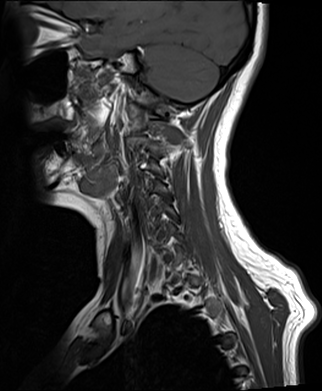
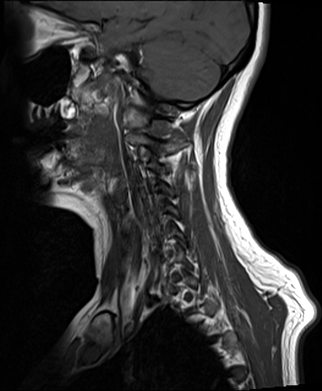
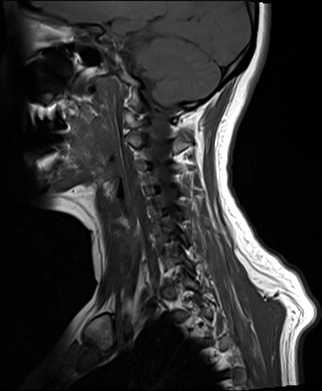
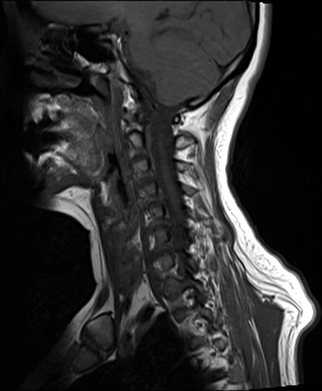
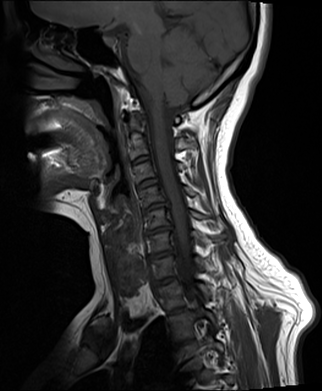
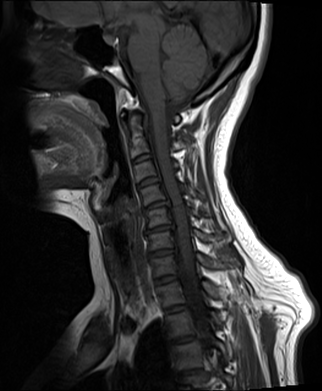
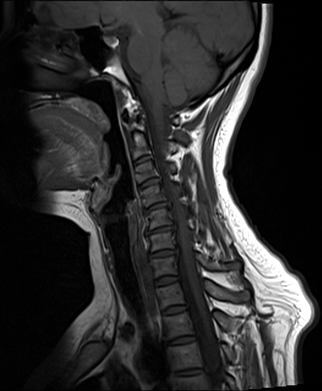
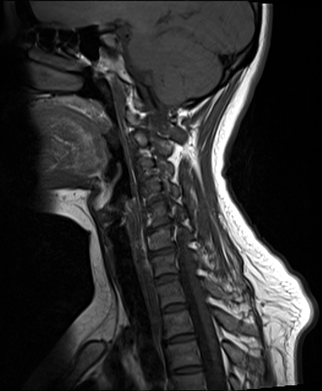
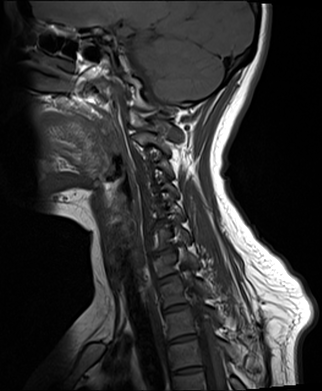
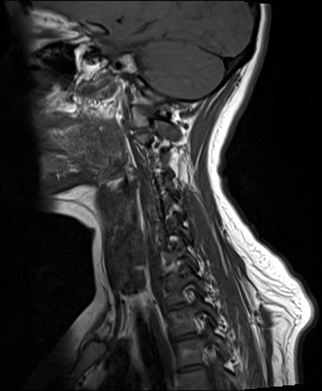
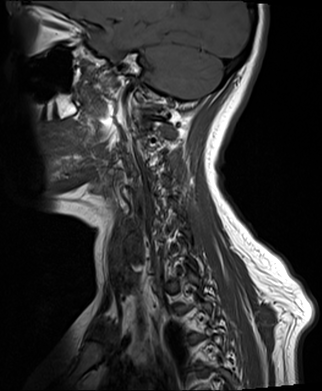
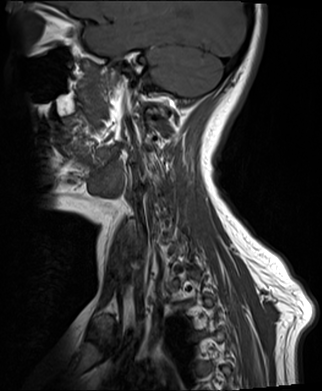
Images 1 to 12: sagittal T1-weighted MRI.
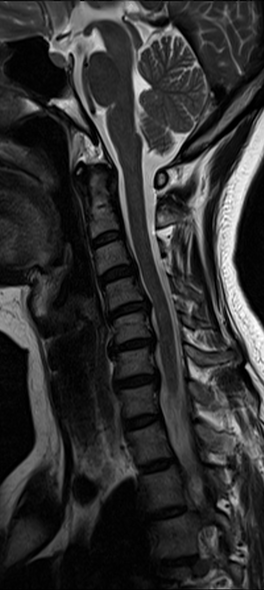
Image 13: sagittal T2 MRI.
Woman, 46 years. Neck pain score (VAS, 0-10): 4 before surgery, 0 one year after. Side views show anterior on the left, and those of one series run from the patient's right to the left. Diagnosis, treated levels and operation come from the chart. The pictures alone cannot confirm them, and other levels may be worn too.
Diagnosis: symptomatic cervical spondylosis. Two disc levels were treated: C4-5 and C5-6. Treatment: anterior discectomy and fusion, C4-5 and C5-6.